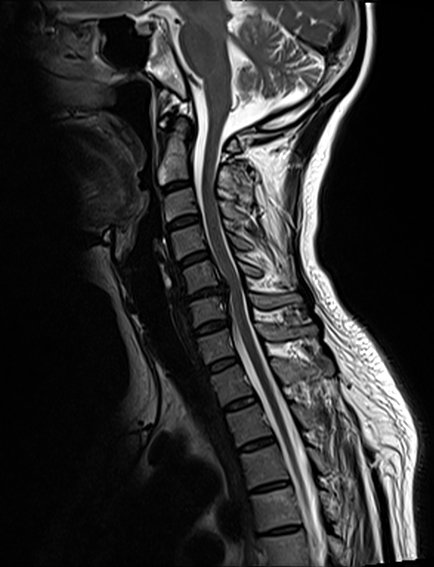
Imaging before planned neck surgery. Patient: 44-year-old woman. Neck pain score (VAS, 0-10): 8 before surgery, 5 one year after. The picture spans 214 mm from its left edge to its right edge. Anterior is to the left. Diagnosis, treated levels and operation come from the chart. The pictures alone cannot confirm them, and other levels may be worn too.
Sagittal T2-weighted MRI of the cervical spine. The patient has spondylosis of the cervical spine. One disc level was treated: C5/C6. The patient went on to anterior cervical discectomy and fusion at C5/C6.